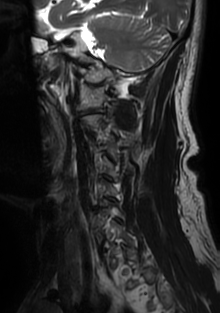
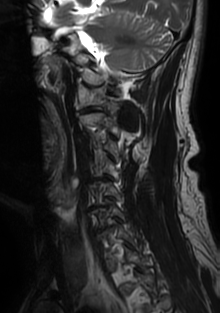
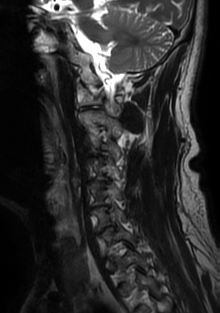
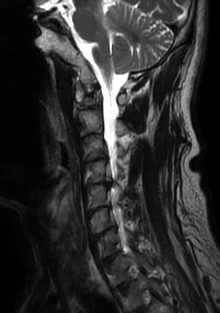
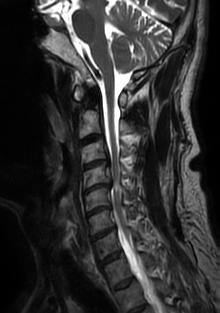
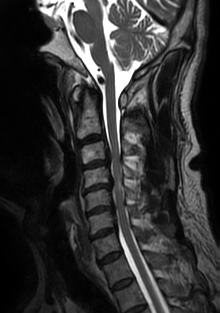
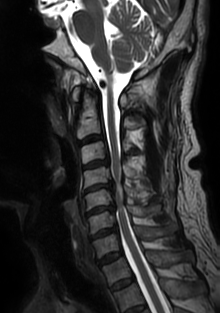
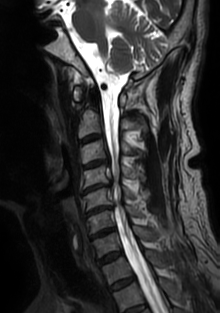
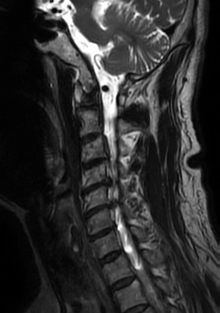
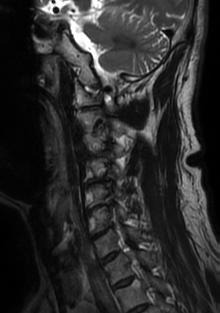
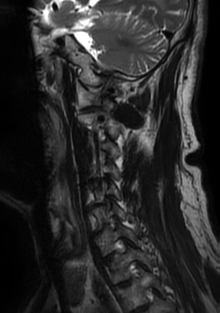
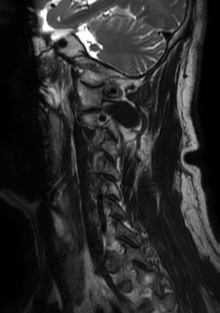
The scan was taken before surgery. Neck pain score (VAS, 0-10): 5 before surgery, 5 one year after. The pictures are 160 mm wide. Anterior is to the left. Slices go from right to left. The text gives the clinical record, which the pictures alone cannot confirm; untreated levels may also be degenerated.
Sagittal T2 MRI of the cervical spine. The patient has symptomatic cervical spondylosis. Three disc levels were treated: C3-4, C4-5 and C5-6. Surgery was anterior discectomy and fusion at C3-4, C4-5 and C5-6.